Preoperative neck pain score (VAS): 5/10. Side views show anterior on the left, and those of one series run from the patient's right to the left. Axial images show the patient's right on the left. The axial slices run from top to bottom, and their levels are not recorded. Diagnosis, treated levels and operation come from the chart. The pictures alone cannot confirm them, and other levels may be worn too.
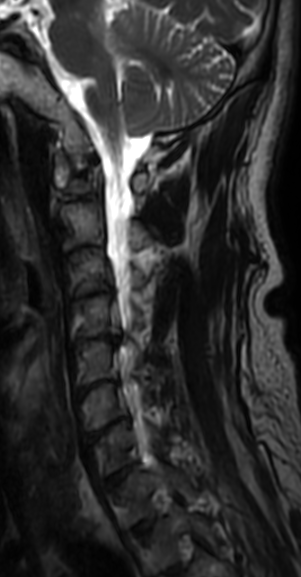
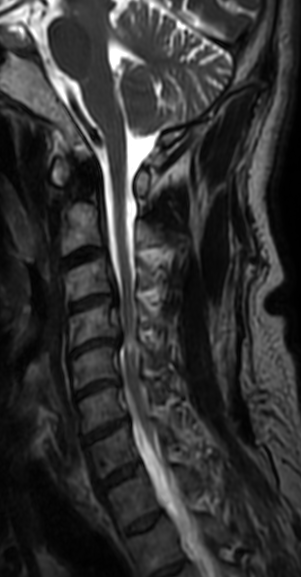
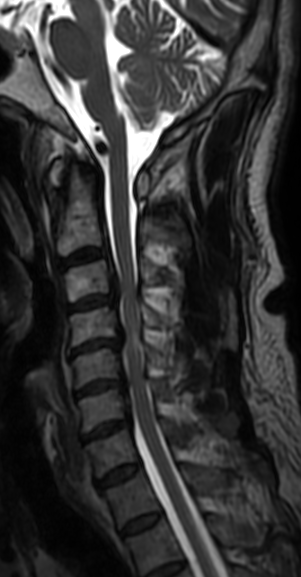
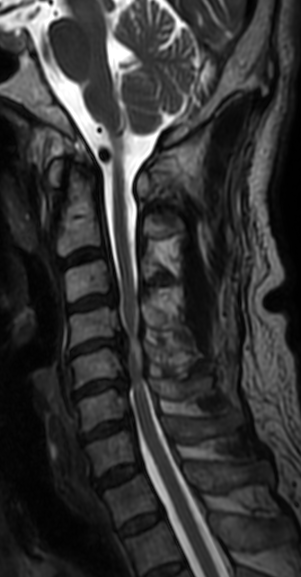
Images 1 to 4: sagittal T2 MRI.
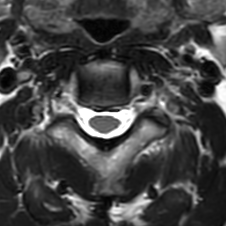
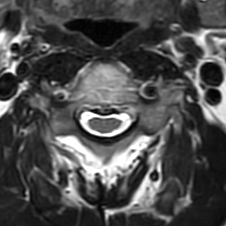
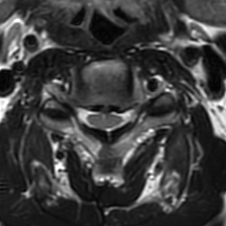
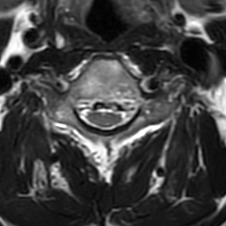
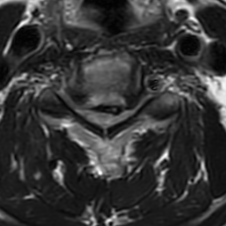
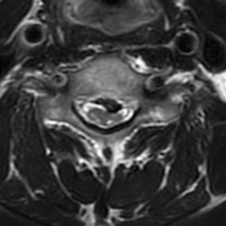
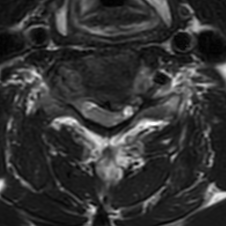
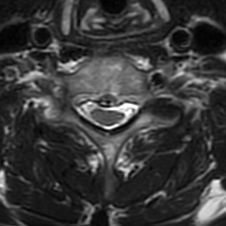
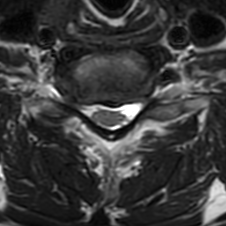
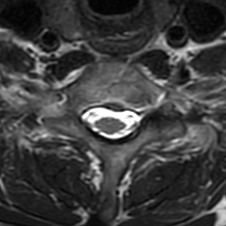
Images 5 to 14: transverse T2 MRI.
Clinical diagnosis: spondylosis of the cervical spine. Surgery treated C3/C4, C4/C5 and C5/C6. Surgery was anterior cervical discectomy and fusion (ACDF) at C3/C4, C4/C5 and C5/C6.